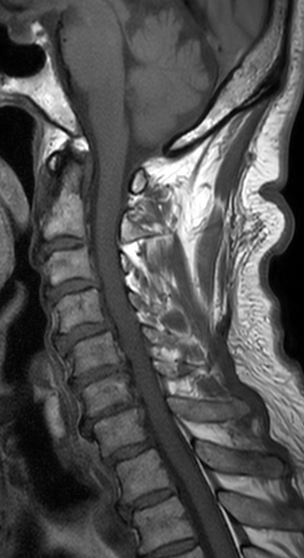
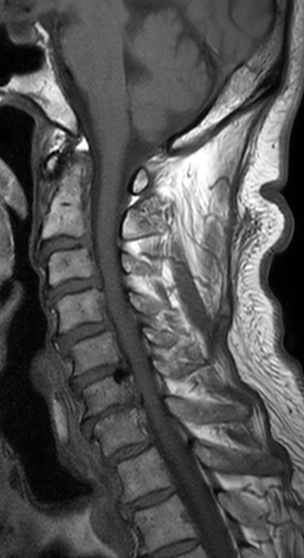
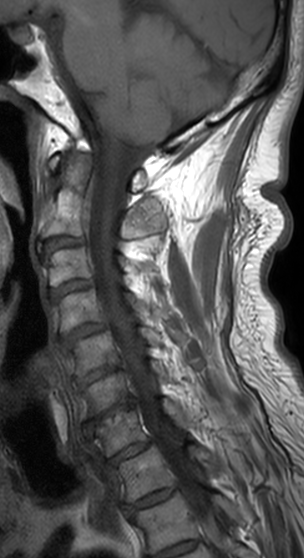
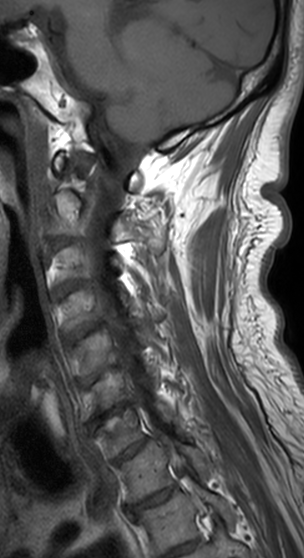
Images 1 to 4: sagittal T1 MRI.
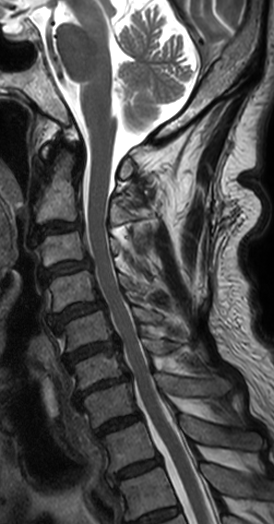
Image 5: T2-weighted MRI in the sagittal plane.
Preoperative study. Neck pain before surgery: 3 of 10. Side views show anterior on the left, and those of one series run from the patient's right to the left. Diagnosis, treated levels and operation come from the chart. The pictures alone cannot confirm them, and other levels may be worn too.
- Clinical diagnosis: symptomatic cervical spondylosis.
- Surgery treated C4-5, C5-6 and C6-7.